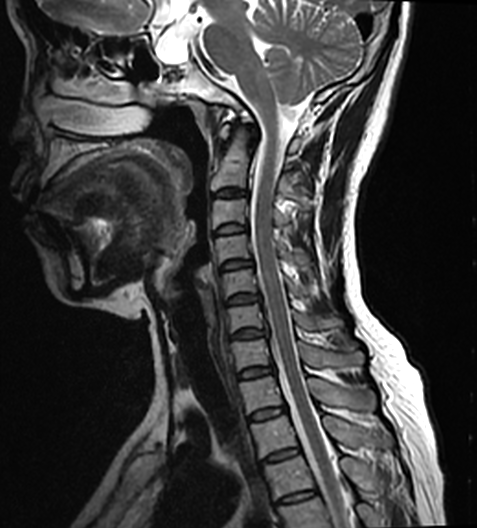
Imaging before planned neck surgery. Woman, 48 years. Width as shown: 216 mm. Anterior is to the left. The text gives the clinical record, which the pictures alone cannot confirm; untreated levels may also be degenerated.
Study: This is a sagittal T2-weighted MRI of the neck.
Diagnosis: symptomatic cervical spondylosis. Surgery treated C5/C6 and C6/C7.